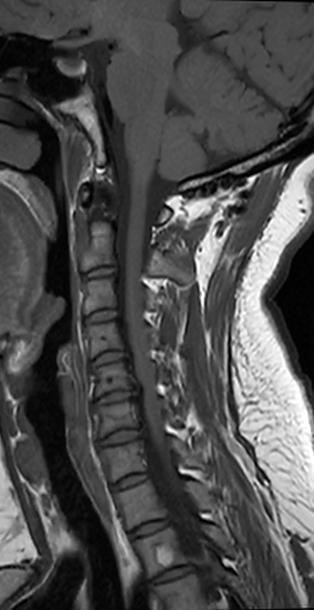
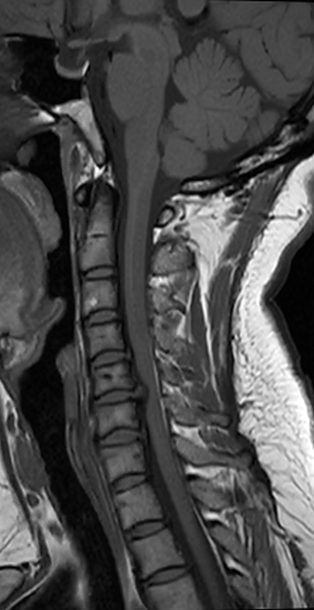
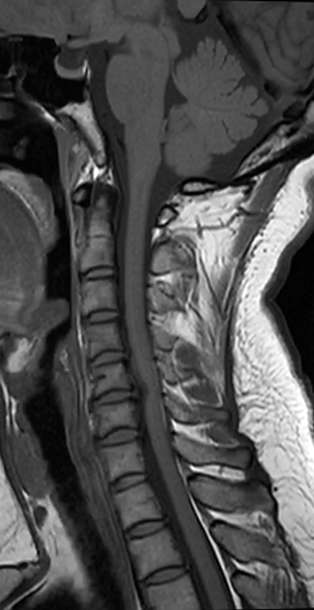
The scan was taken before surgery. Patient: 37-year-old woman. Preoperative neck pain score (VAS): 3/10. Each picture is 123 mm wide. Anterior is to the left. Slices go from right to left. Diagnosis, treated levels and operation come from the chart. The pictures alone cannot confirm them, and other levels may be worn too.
Cervical spine, T1-weighted MRI in the sagittal plane. The patient has symptomatic cervical spondylosis. Surgery treated C5/C6. Surgery was anterior cervical discectomy and fusion at C5/C6.